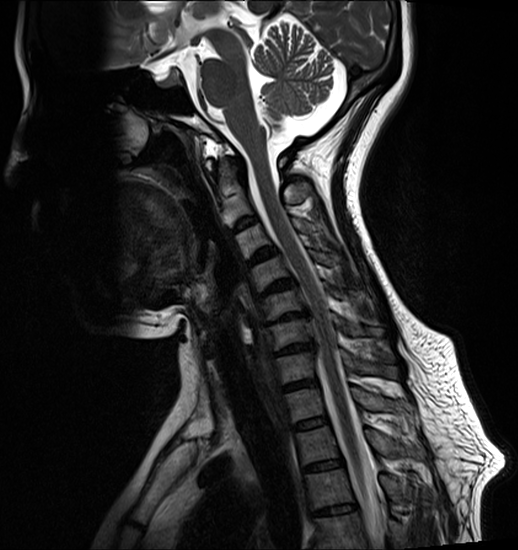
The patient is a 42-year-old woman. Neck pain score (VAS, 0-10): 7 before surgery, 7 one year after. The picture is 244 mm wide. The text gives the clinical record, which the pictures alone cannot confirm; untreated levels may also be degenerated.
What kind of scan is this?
Cervical spine, sagittal T2-weighted MRI.
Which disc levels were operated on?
C5-C6.
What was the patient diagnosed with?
Symptomatic cervical spondylosis.
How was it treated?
Surgery was anterior cervical discectomy and fusion (ACDF) at C5-C6.